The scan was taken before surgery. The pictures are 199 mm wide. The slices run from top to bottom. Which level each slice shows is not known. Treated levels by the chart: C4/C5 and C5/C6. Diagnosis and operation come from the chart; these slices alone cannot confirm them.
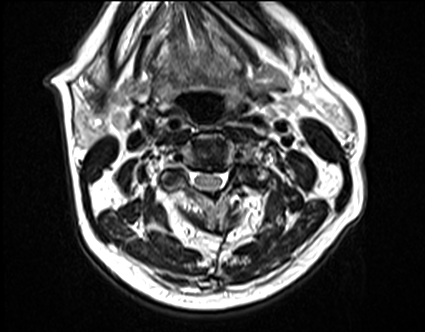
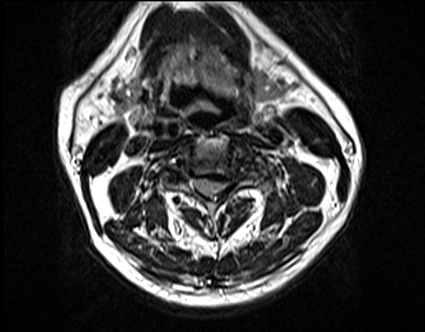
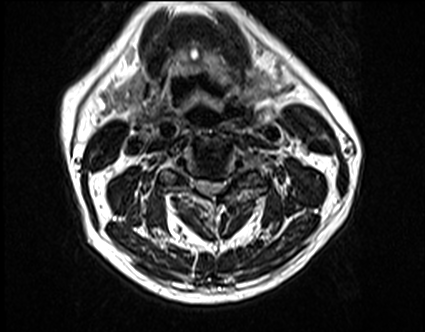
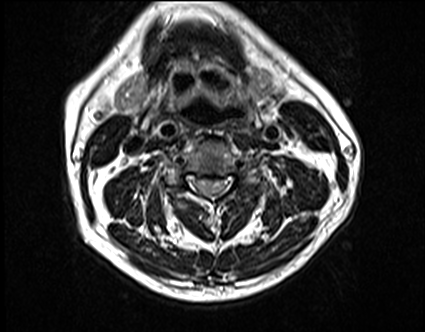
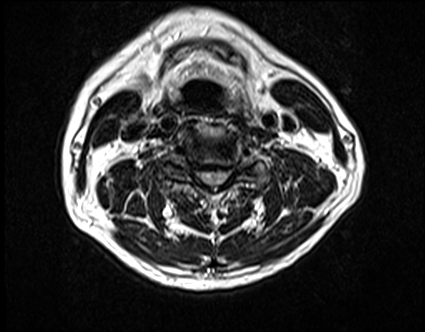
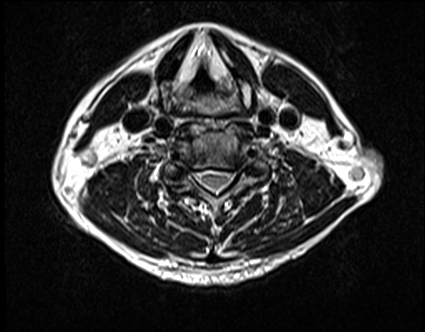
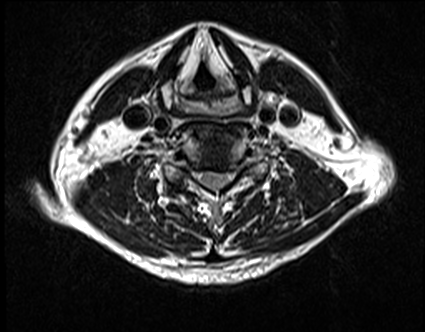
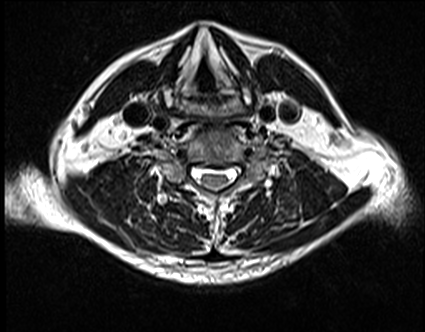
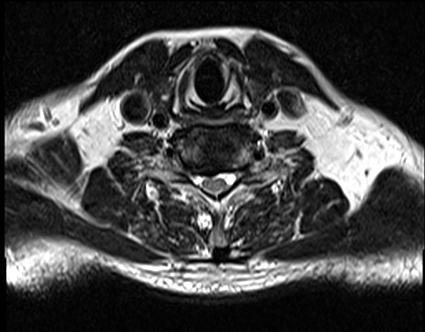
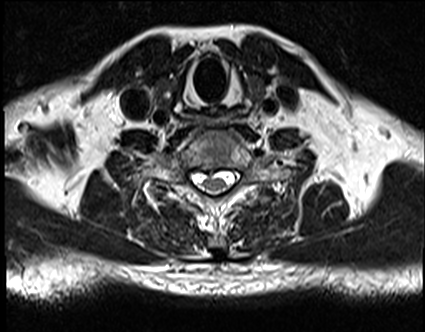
Study: This is a transverse T2 MRI of the neck.
Diagnosis: symptomatic cervical spondylosis. The patient went on to combined ACDF and ACCF.